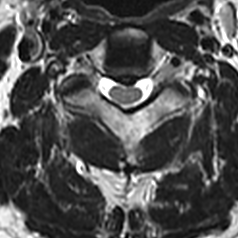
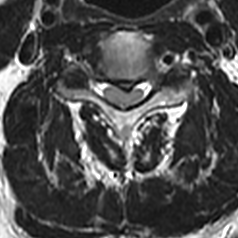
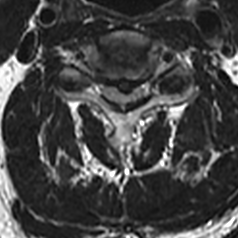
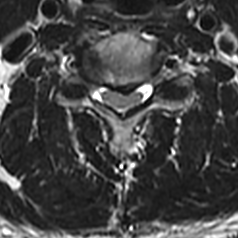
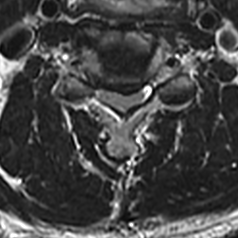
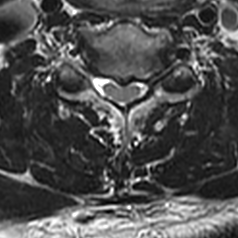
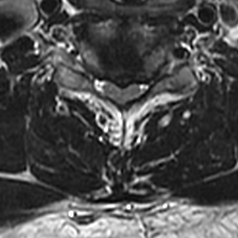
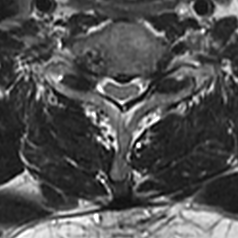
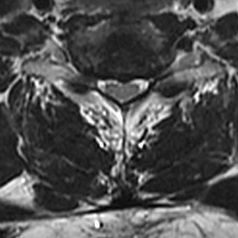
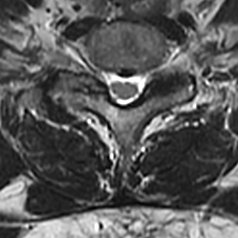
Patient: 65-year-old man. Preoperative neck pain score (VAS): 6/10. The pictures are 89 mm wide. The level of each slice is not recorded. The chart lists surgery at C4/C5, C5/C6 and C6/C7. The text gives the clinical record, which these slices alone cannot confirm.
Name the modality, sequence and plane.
Axial T2-weighted MRI of the cervical spine.
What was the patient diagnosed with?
Cervical spondylotic myeloradiculopathy.
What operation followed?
Treatment: anterior corpectomy and fusion.